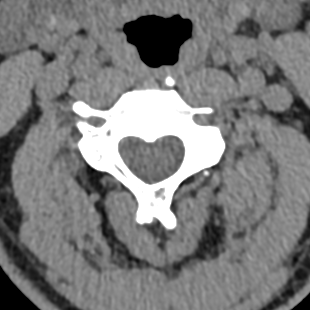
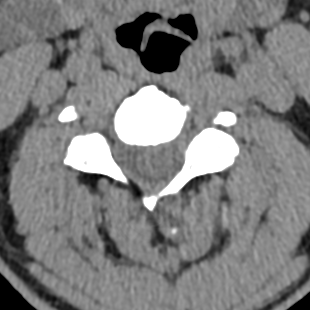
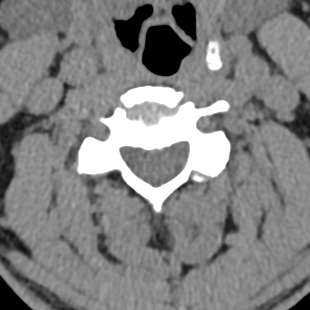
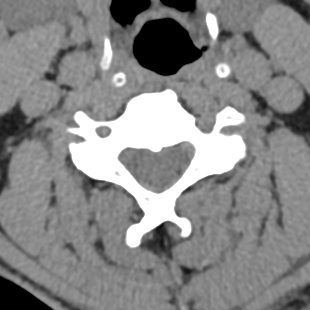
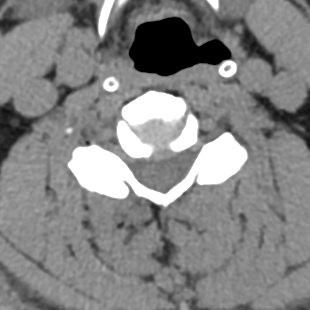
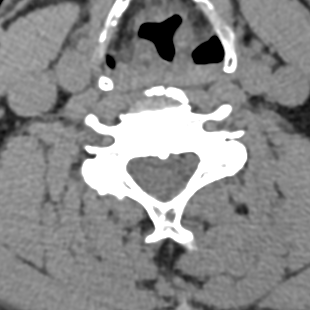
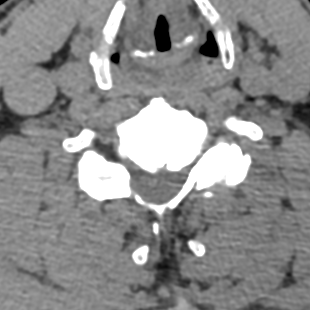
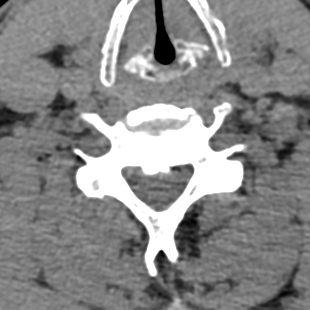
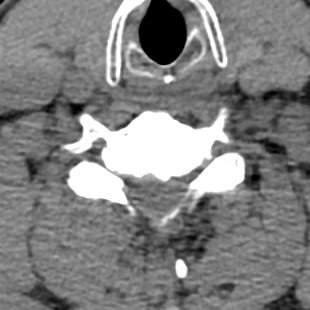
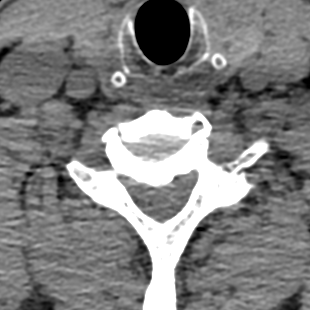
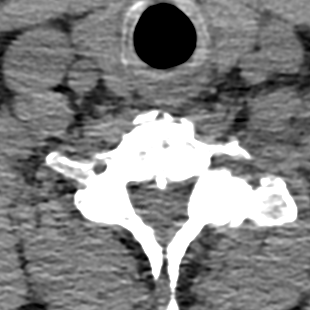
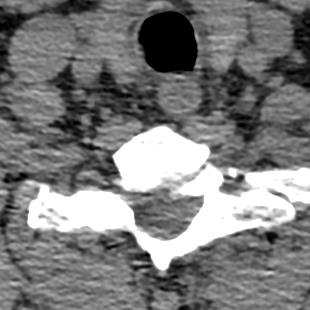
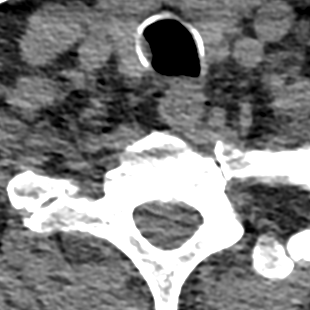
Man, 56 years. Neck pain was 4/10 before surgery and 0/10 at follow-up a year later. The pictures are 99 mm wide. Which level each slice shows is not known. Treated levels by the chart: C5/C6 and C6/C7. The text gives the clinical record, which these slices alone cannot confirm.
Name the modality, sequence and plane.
Cervical spine, axial CT.
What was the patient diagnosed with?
Symptomatic cervical spondylosis.
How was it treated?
The patient went on to anterior cervical discectomy and fusion (ACDF).